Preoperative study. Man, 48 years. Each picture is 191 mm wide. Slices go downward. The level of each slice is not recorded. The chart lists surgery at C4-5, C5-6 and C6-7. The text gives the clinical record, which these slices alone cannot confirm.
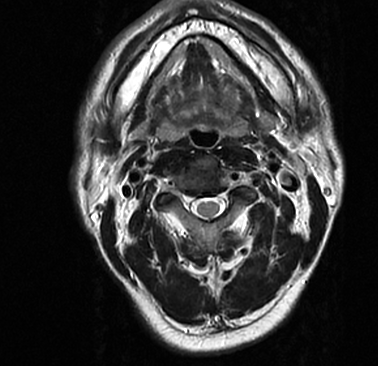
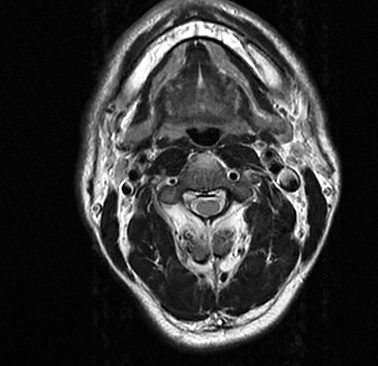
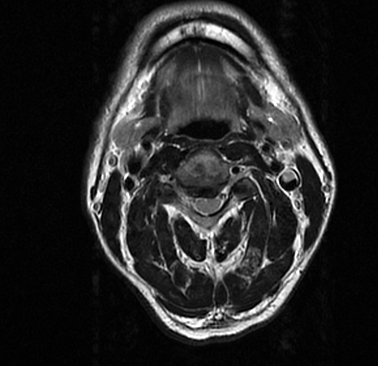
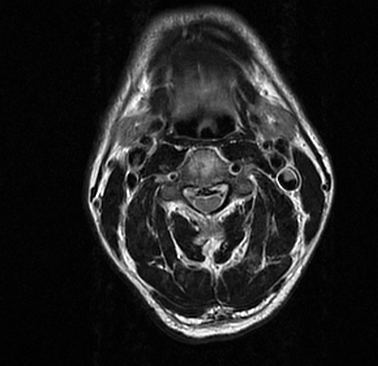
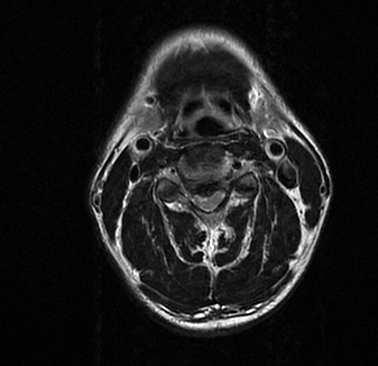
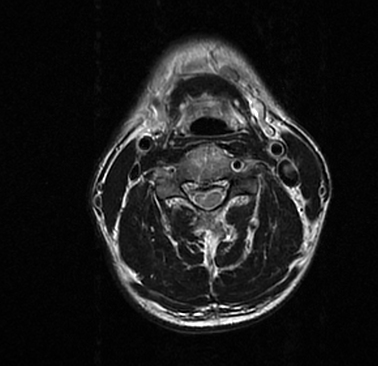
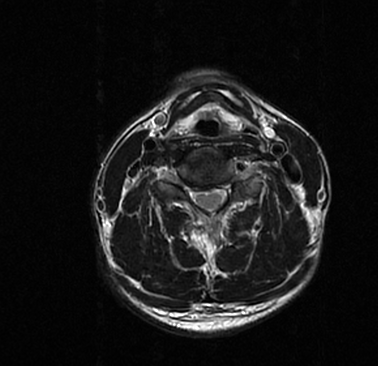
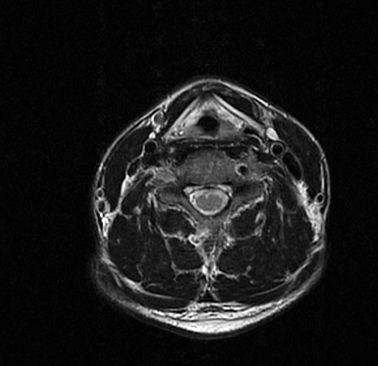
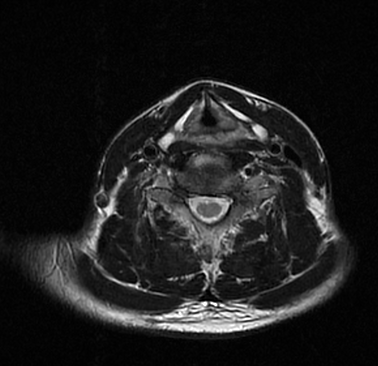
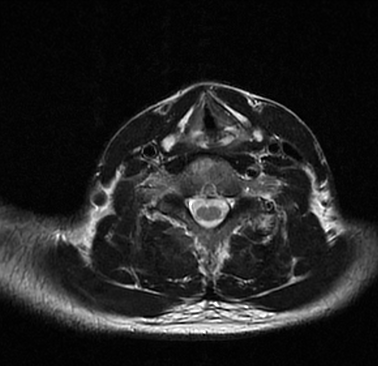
- This is a T2-weighted MRI in the axial plane of the neck.
- The clinical diagnosis was cervical spondylosis.
- Surgery was anterior cervical corpectomy and fusion.